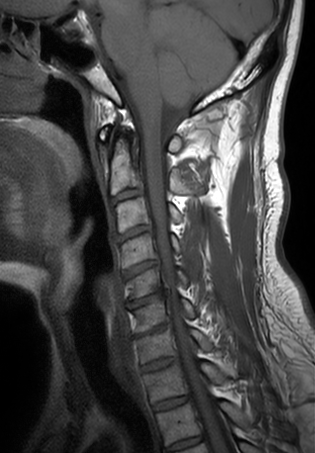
Image 1: T1-weighted MRI in the sagittal plane.
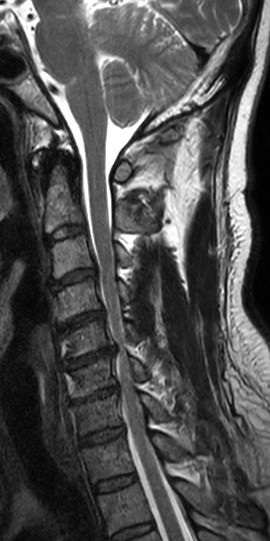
Image 2: sagittal T2 MRI.
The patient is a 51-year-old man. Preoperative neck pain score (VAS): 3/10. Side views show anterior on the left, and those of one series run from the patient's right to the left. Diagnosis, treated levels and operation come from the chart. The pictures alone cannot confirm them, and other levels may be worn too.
The clinical diagnosis was spondylosis of the cervical spine. The treated levels are C3-4, C4-5, C5-6 and C6-7. Surgery was ACDF at C3-4, C4-5, C5-6 and C6-7.